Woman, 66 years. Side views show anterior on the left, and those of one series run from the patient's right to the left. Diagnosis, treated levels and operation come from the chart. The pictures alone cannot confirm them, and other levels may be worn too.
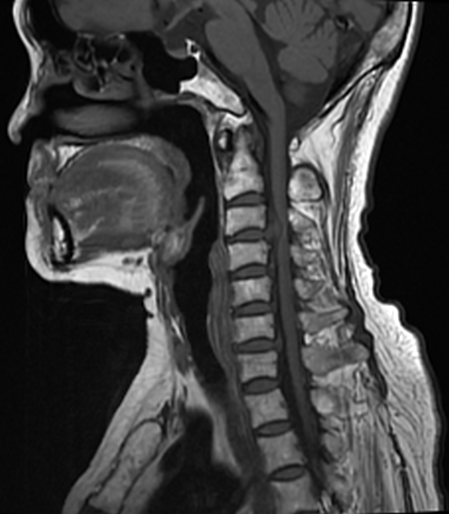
Image 1: sagittal T1-weighted MRI.
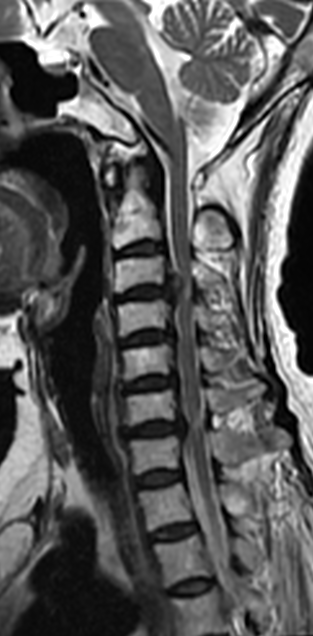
Image 2: sagittal T2 MRI.
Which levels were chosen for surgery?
C3-C4 and C6-C7.
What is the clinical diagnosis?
Cervical spondylosis.
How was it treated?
Treatment: anterior cervical discectomy and fusion, C3-C4 and C6-C7.